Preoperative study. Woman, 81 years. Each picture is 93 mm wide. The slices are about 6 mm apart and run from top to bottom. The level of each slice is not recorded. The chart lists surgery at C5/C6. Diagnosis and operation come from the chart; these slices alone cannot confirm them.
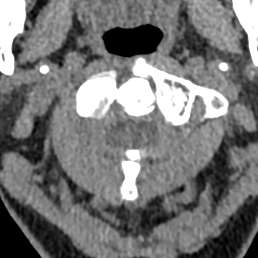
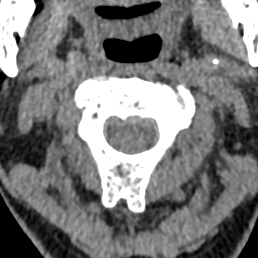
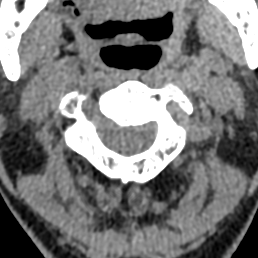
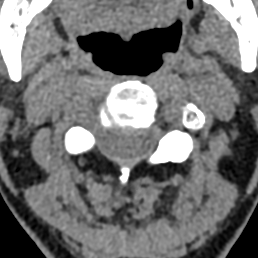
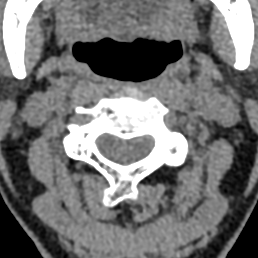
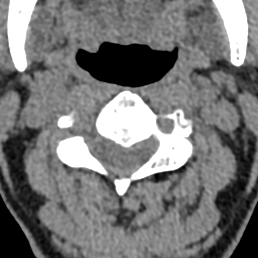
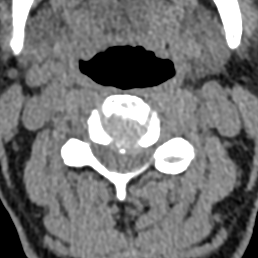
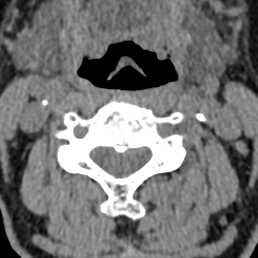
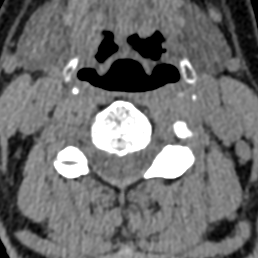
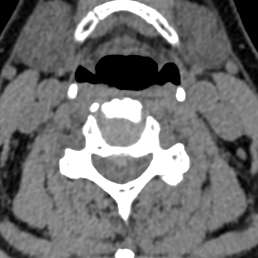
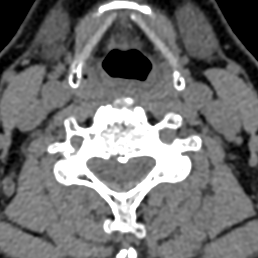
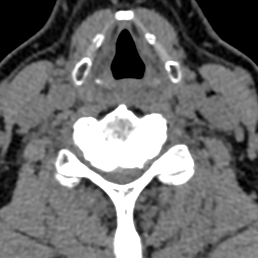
This is an axial CT of the neck. The clinical diagnosis was spondylosis of the cervical spine.